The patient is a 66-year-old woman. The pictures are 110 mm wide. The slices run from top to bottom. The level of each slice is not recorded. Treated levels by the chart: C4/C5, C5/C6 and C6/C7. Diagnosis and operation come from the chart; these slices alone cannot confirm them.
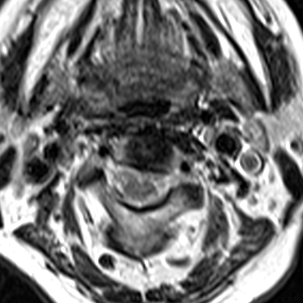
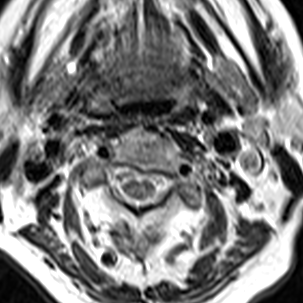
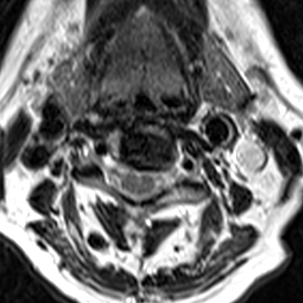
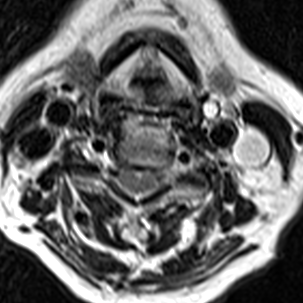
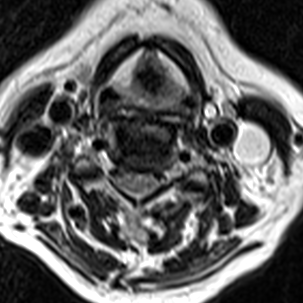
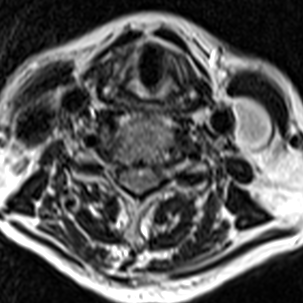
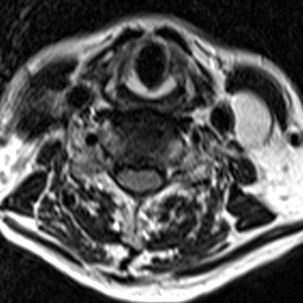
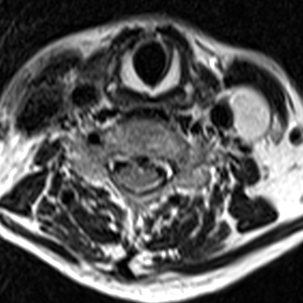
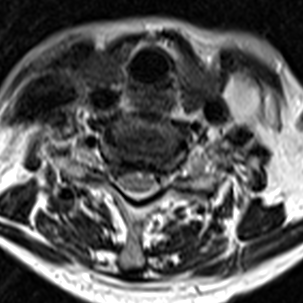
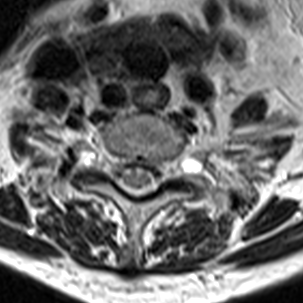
This is an axial T2-weighted MRI of the neck. The clinical diagnosis was symptomatic cervical spondylosis.